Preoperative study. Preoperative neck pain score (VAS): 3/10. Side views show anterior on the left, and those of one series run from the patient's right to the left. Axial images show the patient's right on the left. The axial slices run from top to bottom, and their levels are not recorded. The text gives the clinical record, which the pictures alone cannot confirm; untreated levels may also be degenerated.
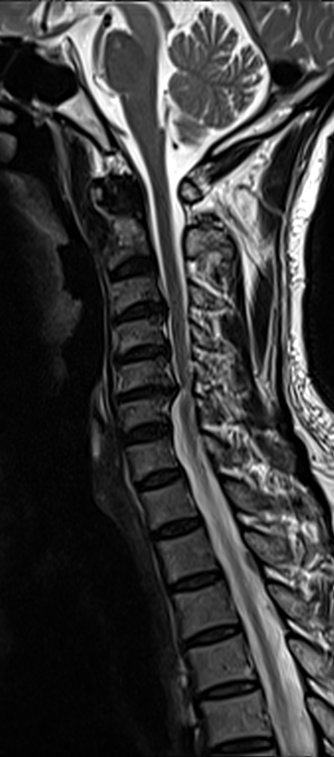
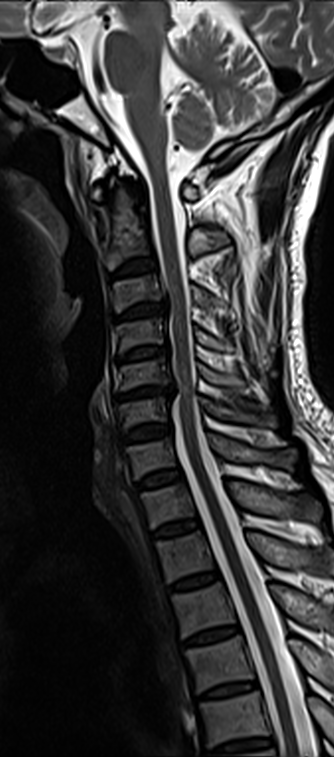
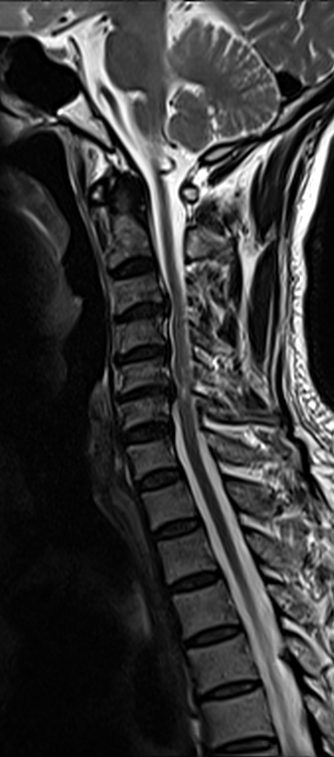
Images 1 to 3: sagittal T2 MRI.
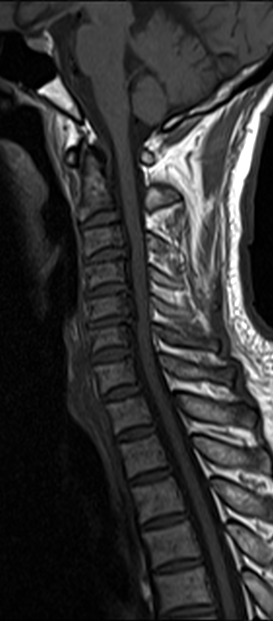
Image 4: sagittal T1 MRI.
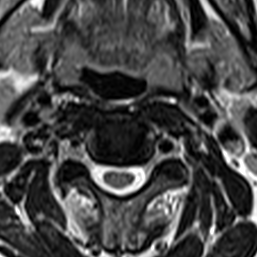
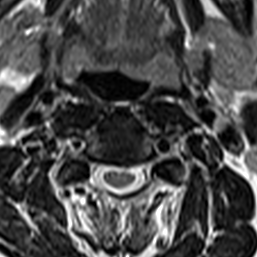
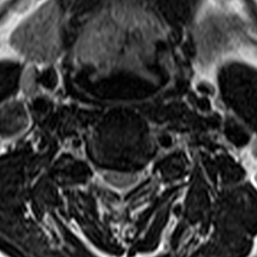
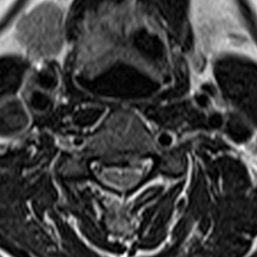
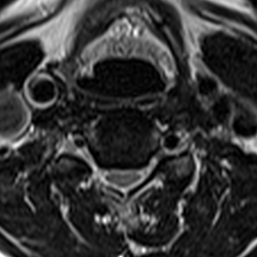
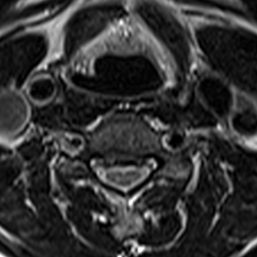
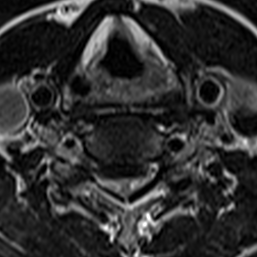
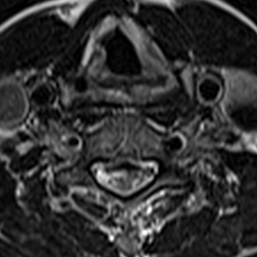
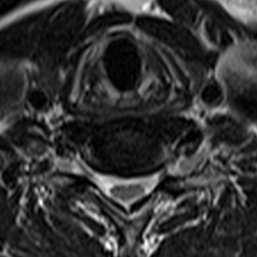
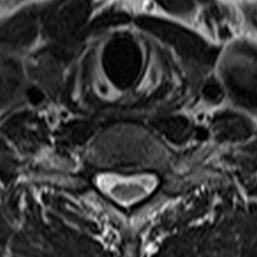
Images 5 to 14: transverse T2 MRI.
Diagnosis: cervical spondylosis. Surgery treated C3/C4, C4/C5 and C5/C6. The patient went on to anterior cervical discectomy and fusion at C3/C4, C4/C5 and C5/C6.